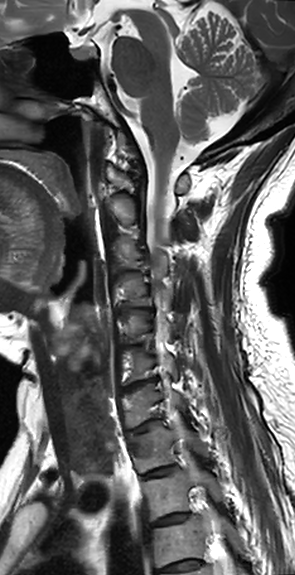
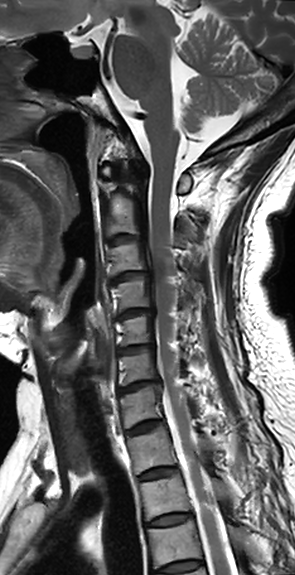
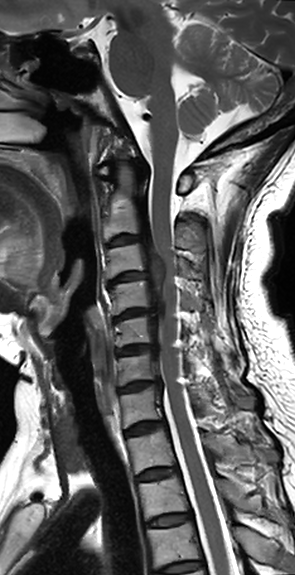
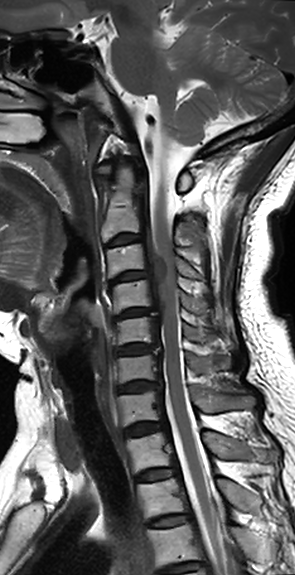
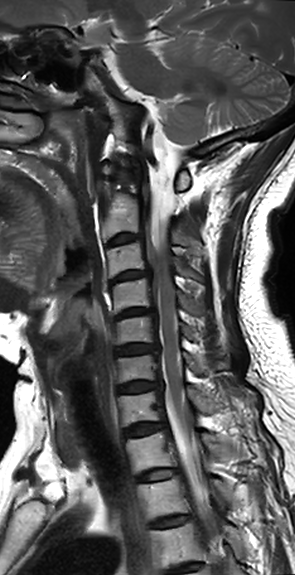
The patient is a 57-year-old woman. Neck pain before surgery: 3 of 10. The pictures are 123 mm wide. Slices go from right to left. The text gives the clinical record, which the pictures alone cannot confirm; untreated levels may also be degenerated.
- This is a sagittal T2-weighted MRI of the neck.
- The clinical diagnosis was cervical spondylosis.
- The level chosen for surgery is C4-5.
- The patient went on to ACCF.